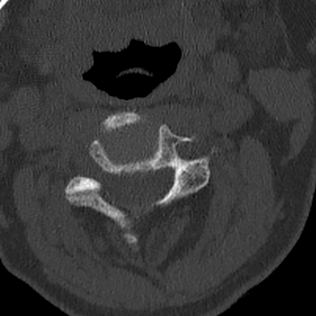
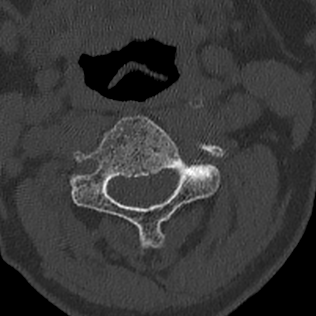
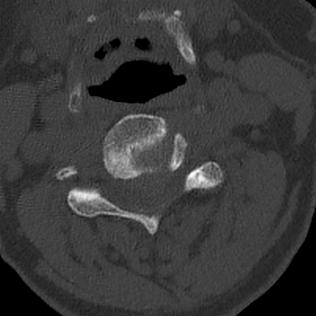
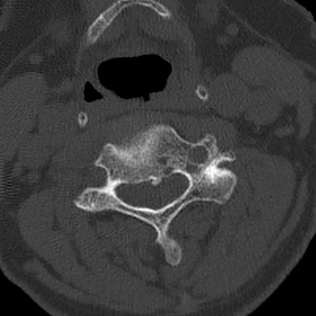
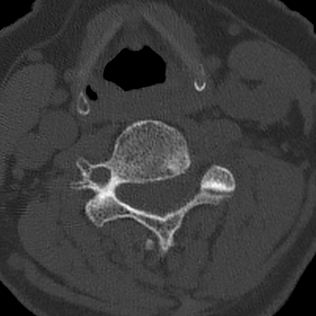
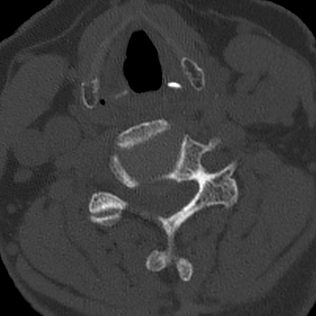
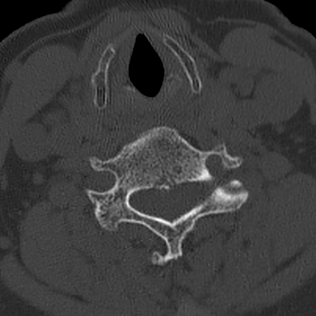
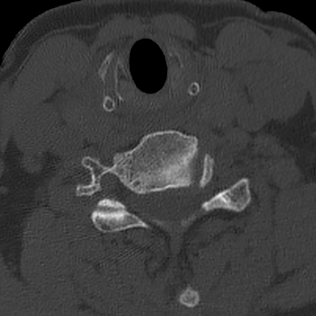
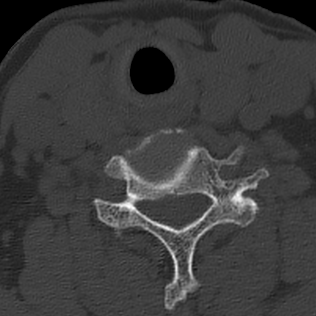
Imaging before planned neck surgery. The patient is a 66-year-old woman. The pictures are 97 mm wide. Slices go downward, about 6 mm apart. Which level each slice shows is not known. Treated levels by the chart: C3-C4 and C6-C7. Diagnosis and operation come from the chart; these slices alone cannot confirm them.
Cervical spine, axial CT in a bone window. The patient has spondylosis of the cervical spine. The patient went on to anterior discectomy and fusion.